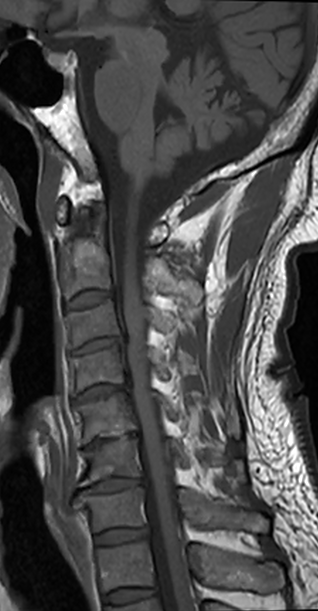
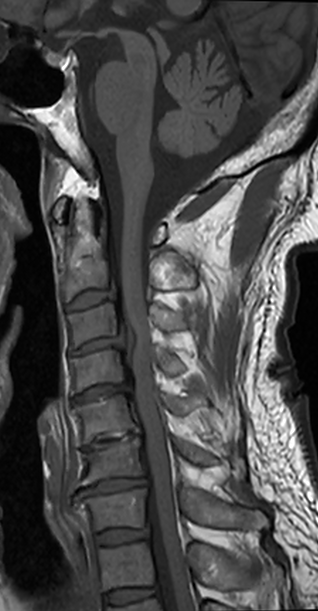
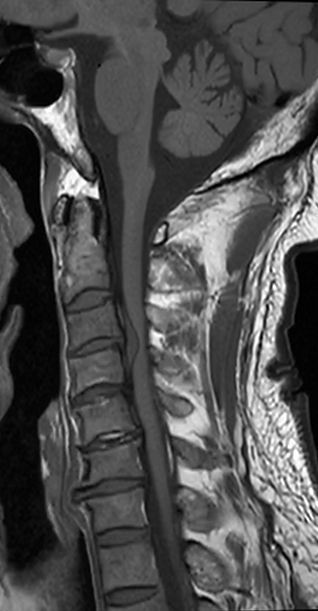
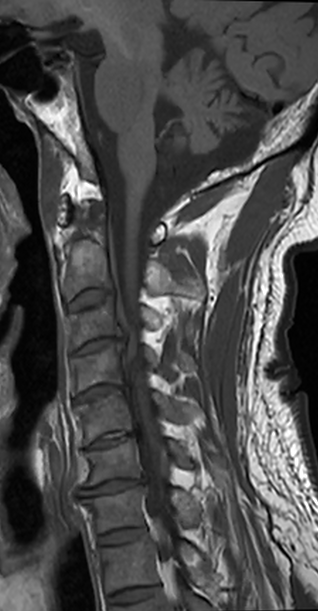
Images 1 to 4: T1-weighted MRI in the sagittal plane.
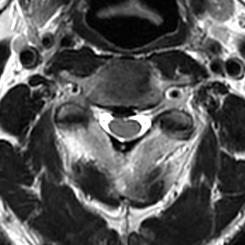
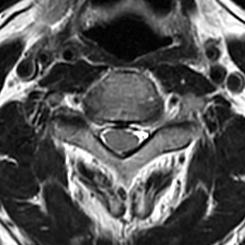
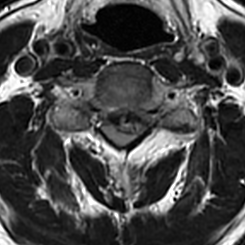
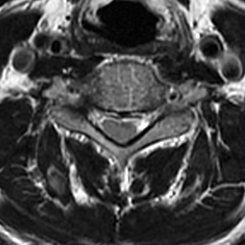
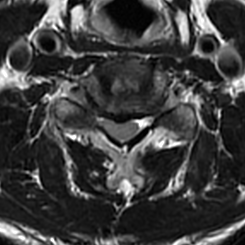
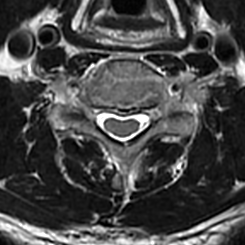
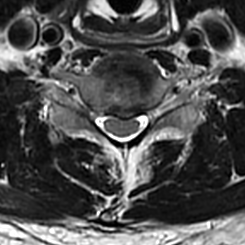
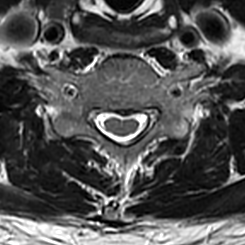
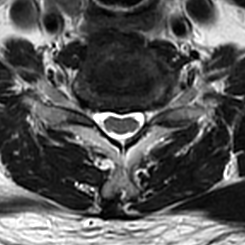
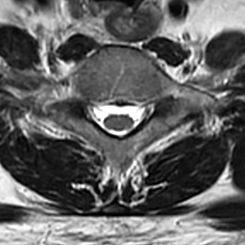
Images 5 to 14: transverse T2 MRI.
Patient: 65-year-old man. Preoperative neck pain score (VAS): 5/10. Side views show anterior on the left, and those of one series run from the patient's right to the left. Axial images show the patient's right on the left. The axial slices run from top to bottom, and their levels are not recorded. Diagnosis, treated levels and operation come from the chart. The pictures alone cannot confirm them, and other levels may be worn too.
{"study": "cervical spine", "clinical_diagnosis": "spondylosis of the cervical spine", "levels": ["C3-4"], "operation": "anterior cervical discectomy and fusion (ACDF)"}